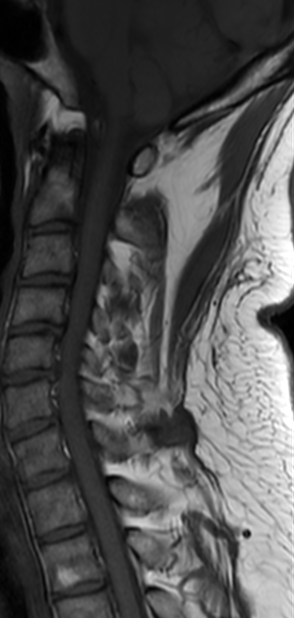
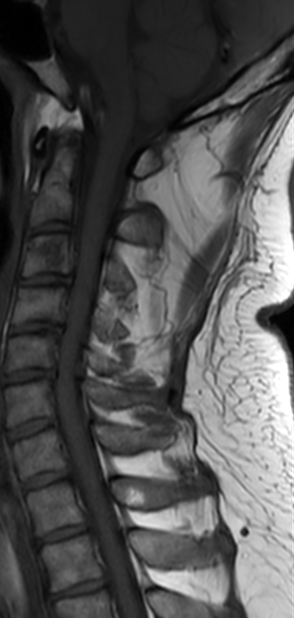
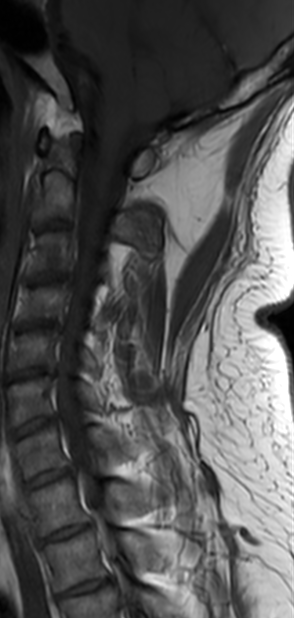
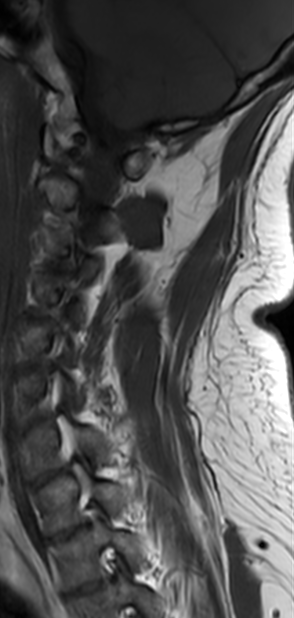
Images 1 to 4: T1-weighted MRI in the sagittal plane.
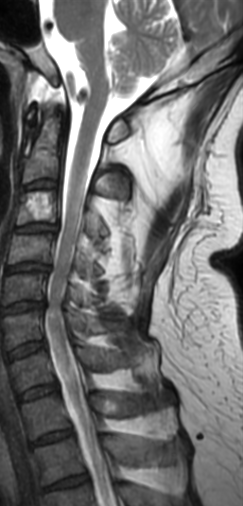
Image 5: T2-weighted MRI in the sagittal plane.
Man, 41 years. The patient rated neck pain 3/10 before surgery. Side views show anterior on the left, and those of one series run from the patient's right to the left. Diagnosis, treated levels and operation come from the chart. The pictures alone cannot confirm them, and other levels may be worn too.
Clinical diagnosis: symptomatic cervical spondylosis. The treated level is C5-C6. Treatment: anterior cervical discectomy and fusion, C5-C6.